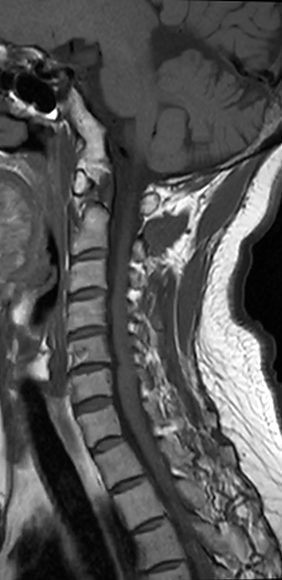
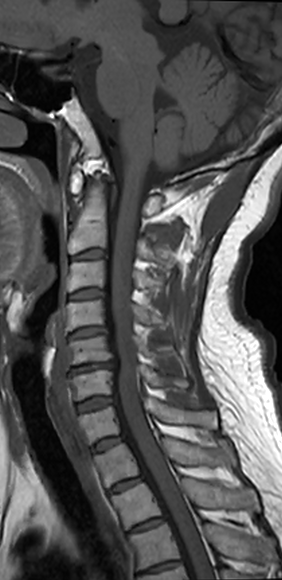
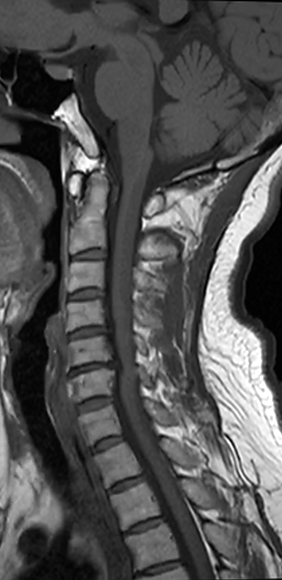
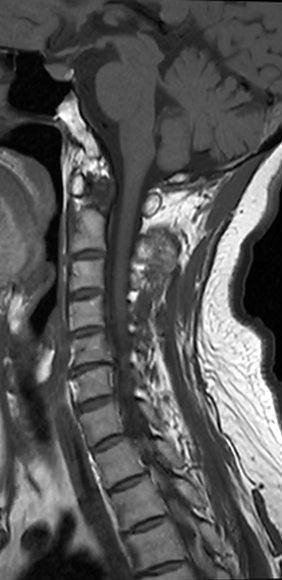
Images 1 to 4: sagittal T1 MRI.
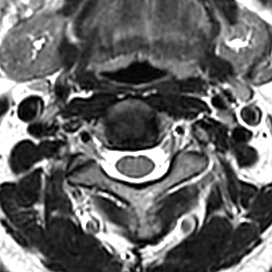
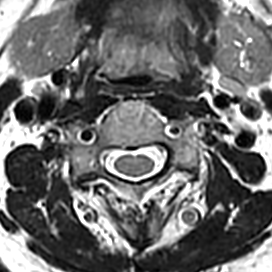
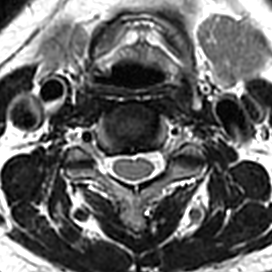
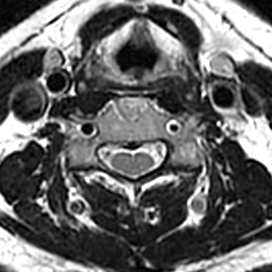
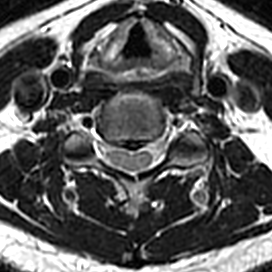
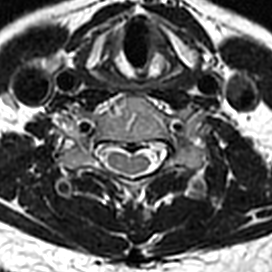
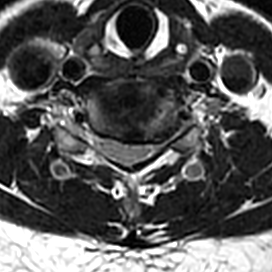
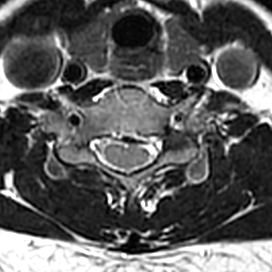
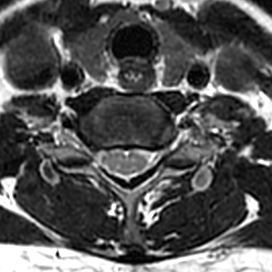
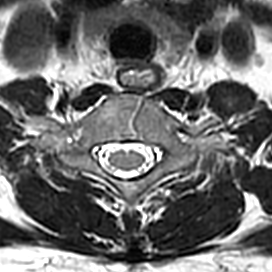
Images 5 to 14: T2-weighted MRI in the axial plane.
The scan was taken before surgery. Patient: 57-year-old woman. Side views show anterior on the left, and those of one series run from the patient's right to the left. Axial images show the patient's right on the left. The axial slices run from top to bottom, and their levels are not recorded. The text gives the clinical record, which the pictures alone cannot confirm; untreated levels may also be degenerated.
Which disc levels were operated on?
C4/C5 and C5/C6.
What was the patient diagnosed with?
Spondylosis of the cervical spine.
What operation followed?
The patient went on to anterior discectomy and fusion at C4/C5 and C5/C6.